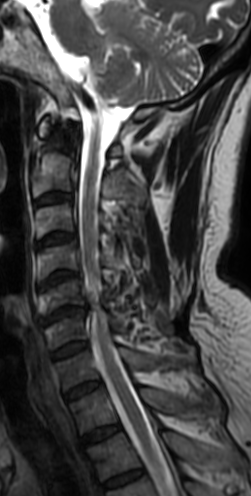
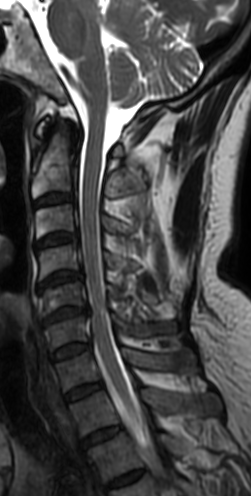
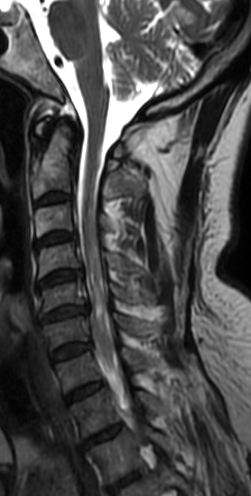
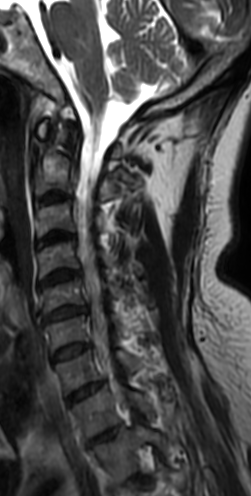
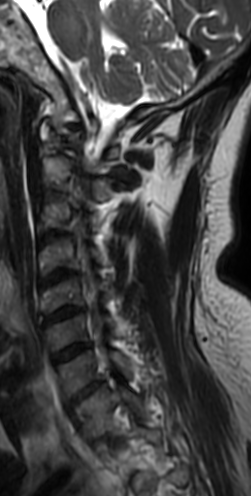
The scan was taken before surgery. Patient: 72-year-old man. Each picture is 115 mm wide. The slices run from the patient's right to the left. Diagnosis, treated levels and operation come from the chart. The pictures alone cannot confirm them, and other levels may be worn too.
Sagittal T2 MRI of the cervical spine. The clinical diagnosis was spondylosis of the cervical spine. The treated level is C5-6.